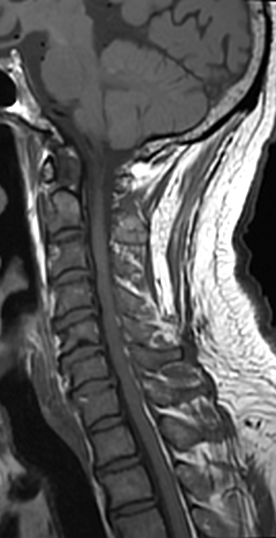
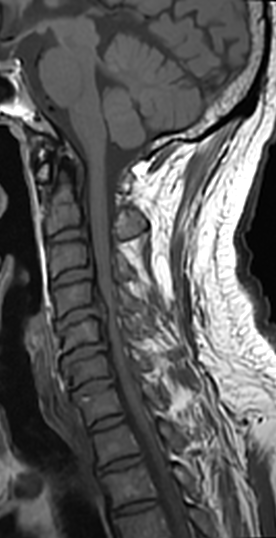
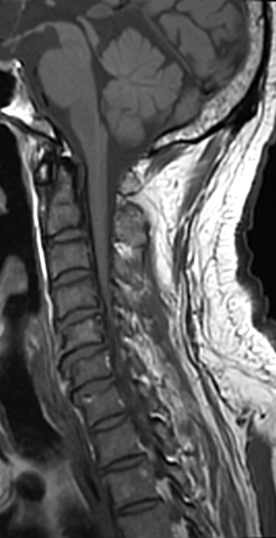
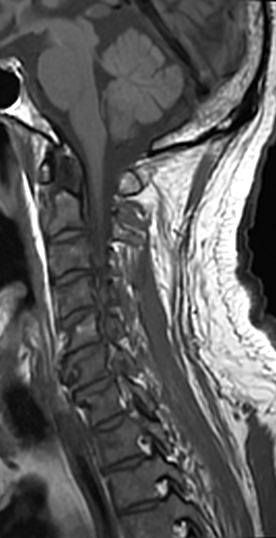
Images 1 to 4: T1-weighted MRI in the sagittal plane.
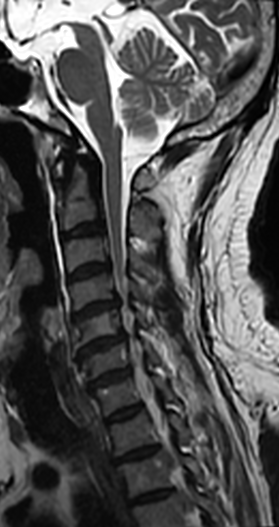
Image 5: T2-weighted MRI in the sagittal plane.
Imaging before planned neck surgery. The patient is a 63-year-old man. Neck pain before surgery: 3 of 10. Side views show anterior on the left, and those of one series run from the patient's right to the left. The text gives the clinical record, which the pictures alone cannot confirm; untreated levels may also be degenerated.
The clinical diagnosis was spondylosis of the cervical spine. The levels chosen for surgery are C4-C5 and C5-C6.